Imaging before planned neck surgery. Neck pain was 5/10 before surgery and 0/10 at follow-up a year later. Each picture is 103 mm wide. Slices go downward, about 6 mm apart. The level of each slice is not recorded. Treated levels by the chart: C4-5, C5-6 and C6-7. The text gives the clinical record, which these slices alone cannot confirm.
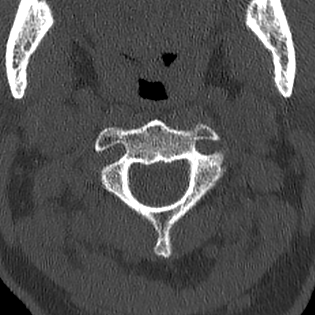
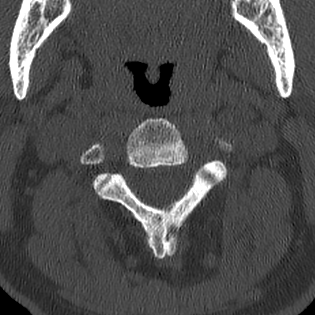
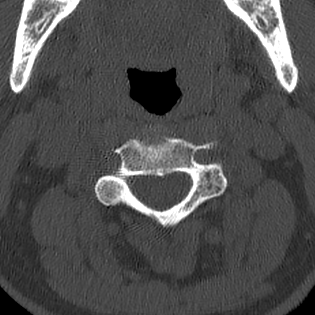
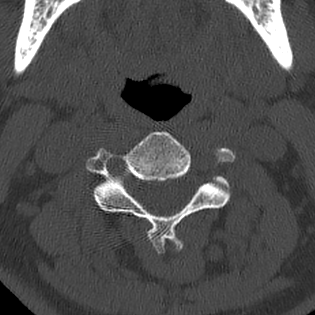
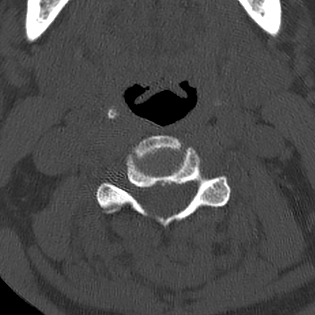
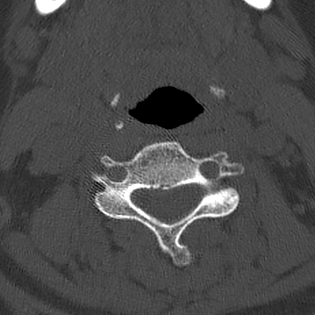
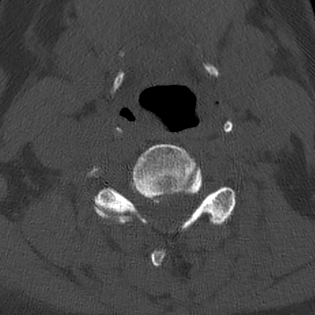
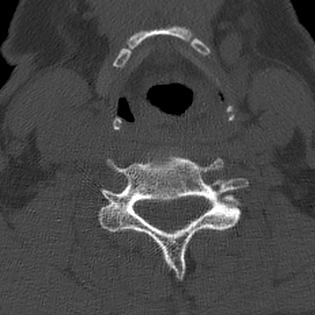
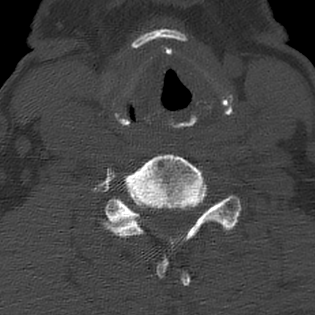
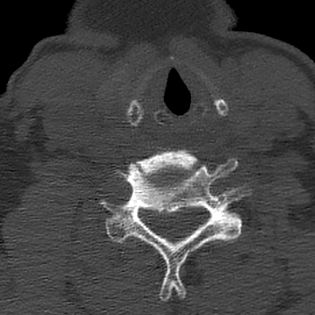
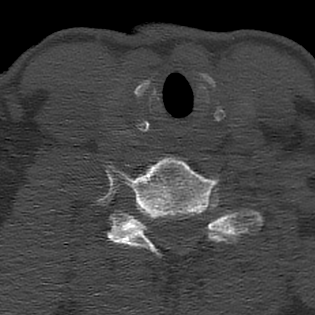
Study: Cervical spine, transverse CT.
The clinical diagnosis was symptomatic cervical spondylosis. Surgery was ACDF.